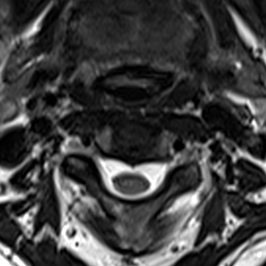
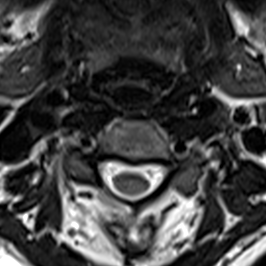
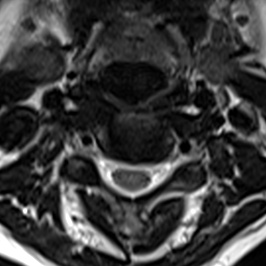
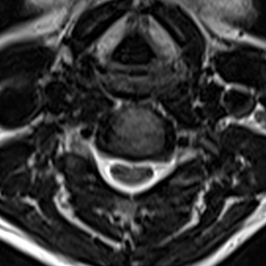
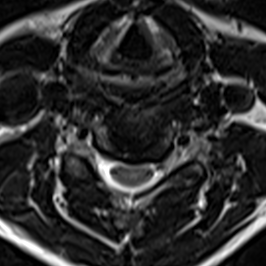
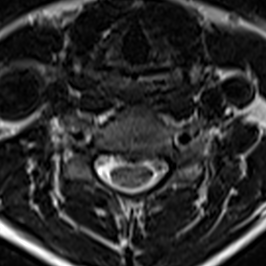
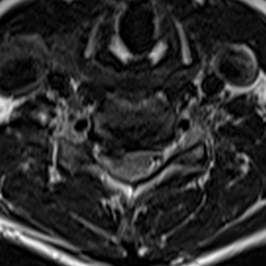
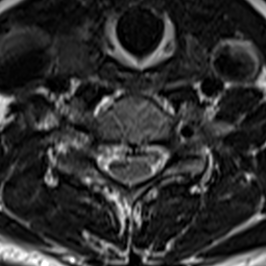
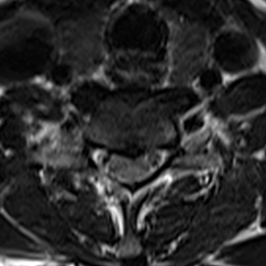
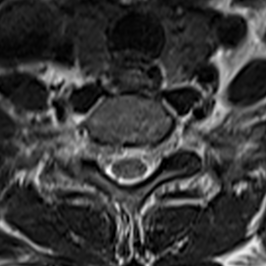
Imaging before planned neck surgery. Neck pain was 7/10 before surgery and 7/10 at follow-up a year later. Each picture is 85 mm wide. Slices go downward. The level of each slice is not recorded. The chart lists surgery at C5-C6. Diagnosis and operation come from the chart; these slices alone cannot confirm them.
- Axial T2-weighted MRI of the cervical spine.
- The clinical diagnosis was symptomatic cervical spondylosis.
- The patient went on to anterior discectomy and fusion.